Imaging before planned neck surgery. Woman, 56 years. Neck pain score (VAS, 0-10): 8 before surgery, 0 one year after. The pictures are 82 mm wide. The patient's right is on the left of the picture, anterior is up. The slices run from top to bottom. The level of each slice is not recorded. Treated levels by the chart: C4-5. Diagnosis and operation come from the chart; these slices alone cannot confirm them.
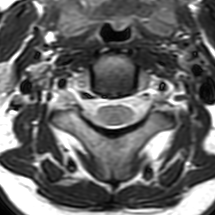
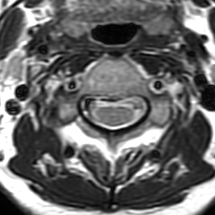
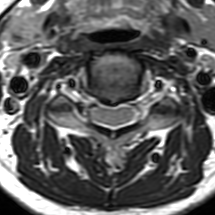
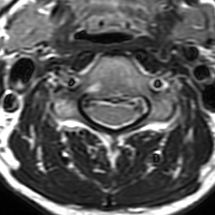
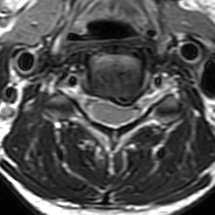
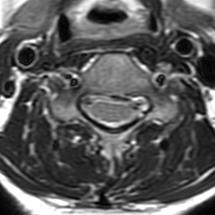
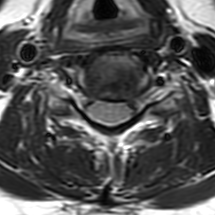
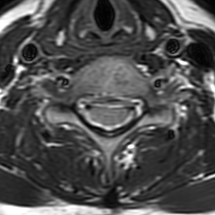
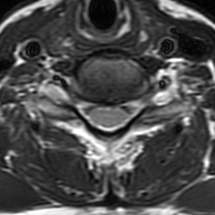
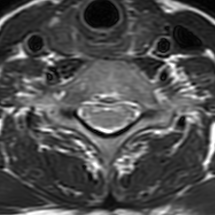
- Axial T2-weighted MRI of the cervical spine.
- Clinical diagnosis: spondylosis of the cervical spine.